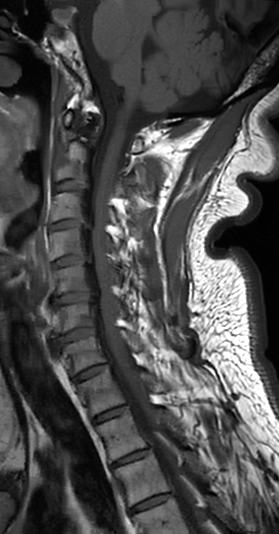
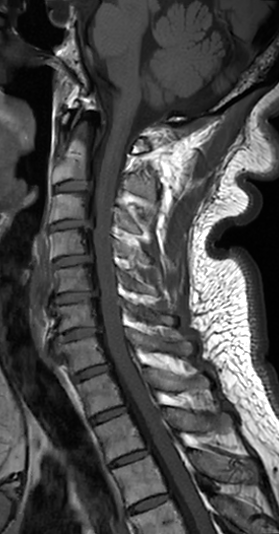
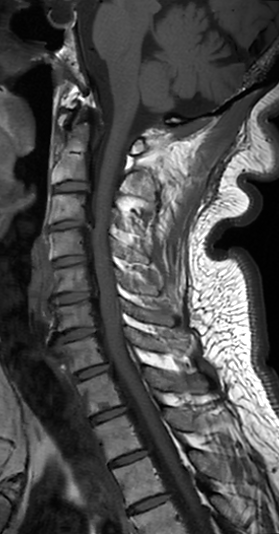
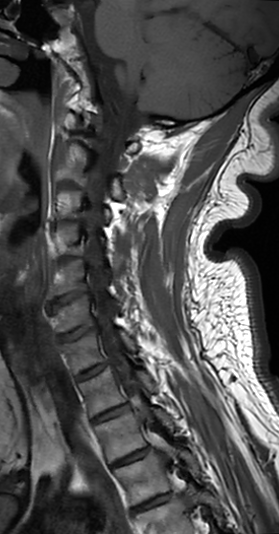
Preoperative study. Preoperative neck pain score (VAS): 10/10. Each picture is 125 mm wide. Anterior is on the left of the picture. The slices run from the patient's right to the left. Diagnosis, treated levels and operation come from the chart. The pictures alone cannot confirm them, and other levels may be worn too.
{"study": "sagittal T1 MRI", "clinical_diagnosis": "spondylosis of the cervical spine", "levels": ["C5-6", "C6-7"], "operation": "anterior cervical discectomy and fusion (ACDF)"}